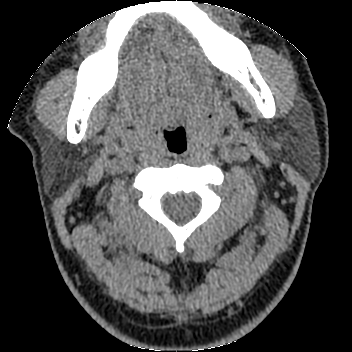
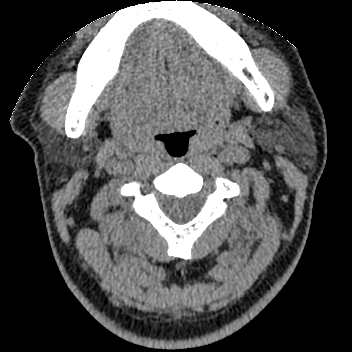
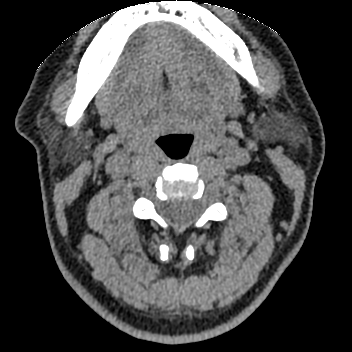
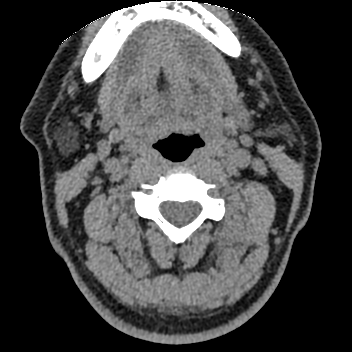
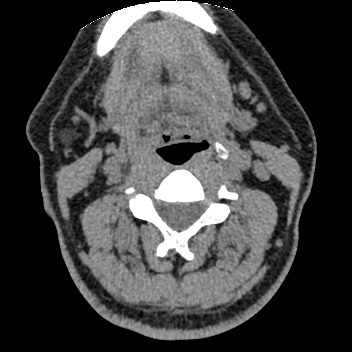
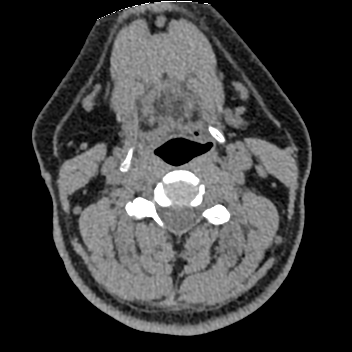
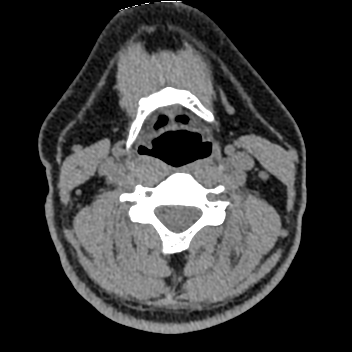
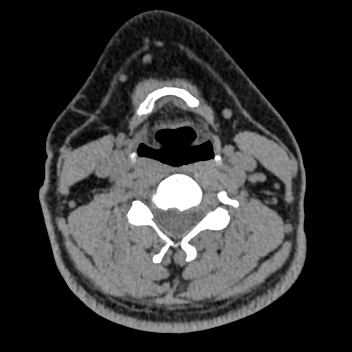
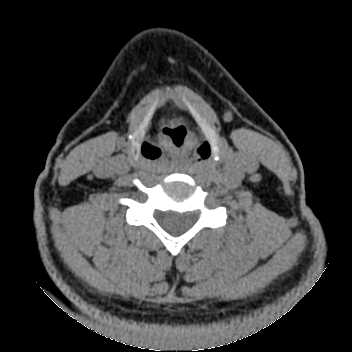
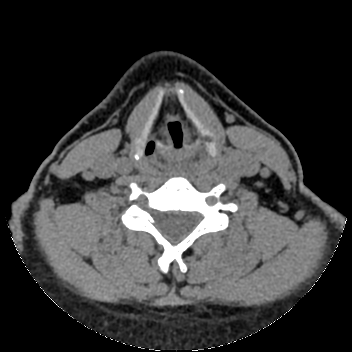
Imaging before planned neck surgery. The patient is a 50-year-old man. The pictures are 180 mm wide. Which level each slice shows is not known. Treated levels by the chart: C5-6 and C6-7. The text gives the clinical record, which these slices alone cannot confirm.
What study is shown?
Cervical spine, axial CT.
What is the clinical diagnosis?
Cervical spondylosis.
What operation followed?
Treatment: anterior discectomy and fusion.